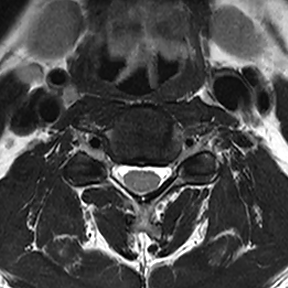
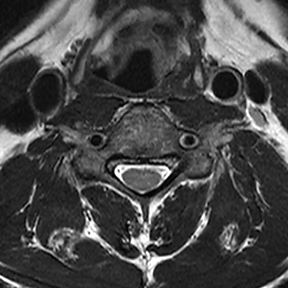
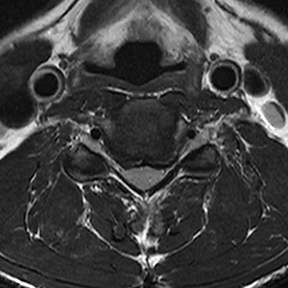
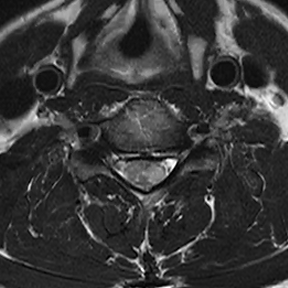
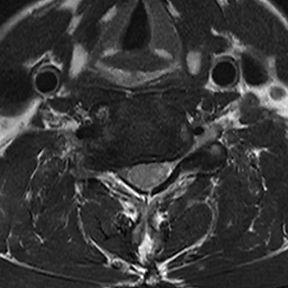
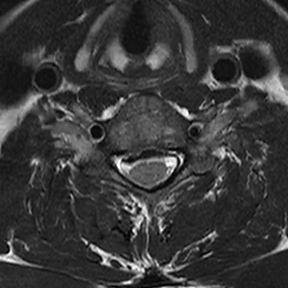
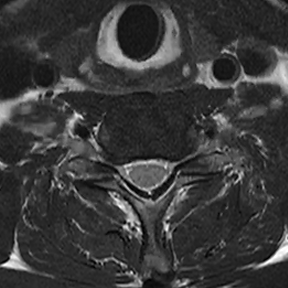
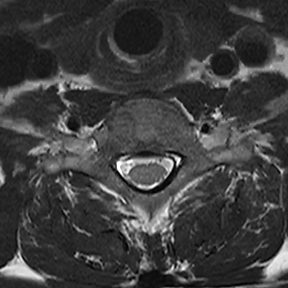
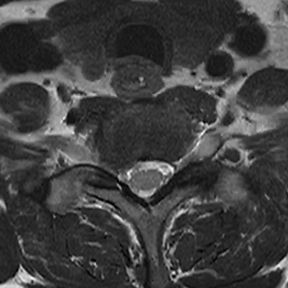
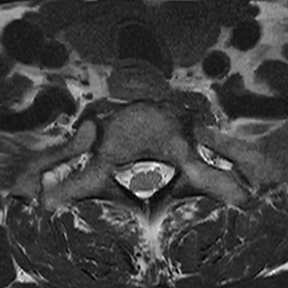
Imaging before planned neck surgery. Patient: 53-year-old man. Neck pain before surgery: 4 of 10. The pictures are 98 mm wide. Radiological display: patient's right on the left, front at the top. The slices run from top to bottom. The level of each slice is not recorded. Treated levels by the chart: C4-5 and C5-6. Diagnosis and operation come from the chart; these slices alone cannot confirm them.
Axial T2-weighted MRI of the cervical spine. The clinical diagnosis was cervical spondylosis with both myelopathy and radiculopathy. Surgery was anterior cervical corpectomy and fusion.